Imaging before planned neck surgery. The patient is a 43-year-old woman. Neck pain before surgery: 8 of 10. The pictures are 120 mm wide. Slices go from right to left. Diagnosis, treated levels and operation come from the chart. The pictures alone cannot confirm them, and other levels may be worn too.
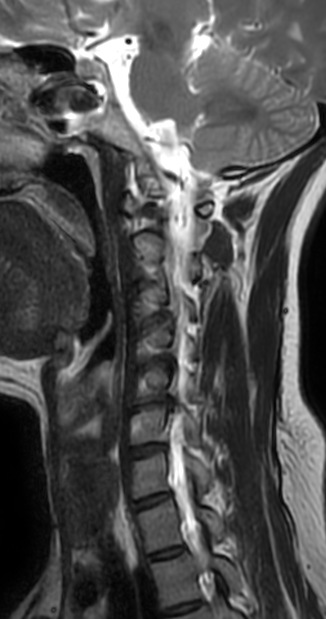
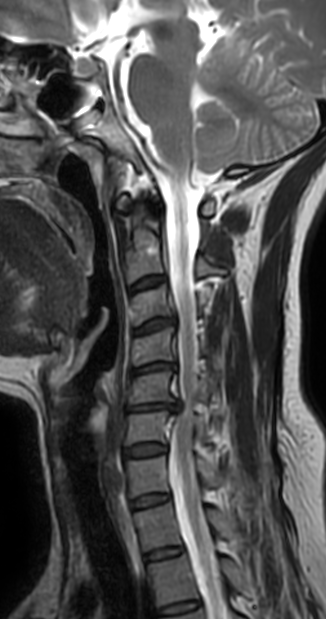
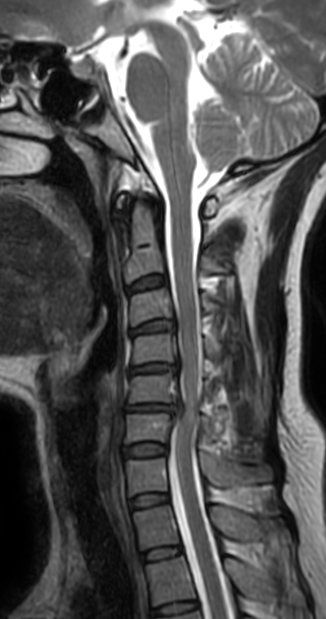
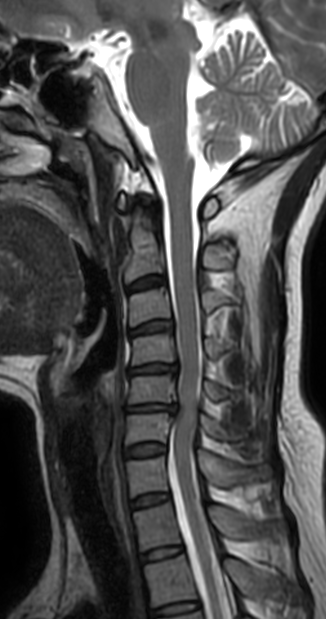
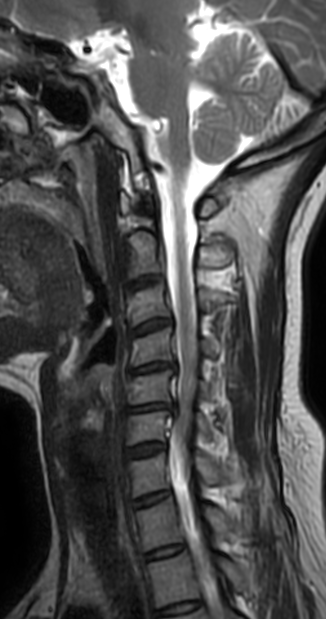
Cervical spine, T2-weighted MRI in the sagittal plane. Diagnosis: cervical spondylosis with both myelopathy and radiculopathy. Two disc levels were treated: C4/C5 and C5/C6. The patient went on to anterior cervical discectomy and fusion at C4/C5 and C5/C6.